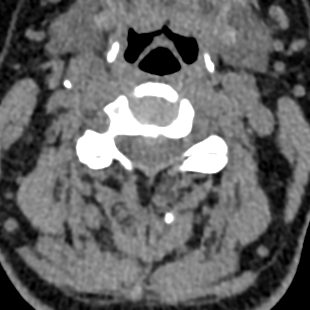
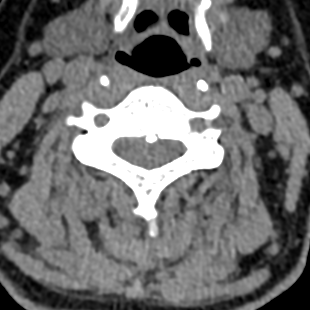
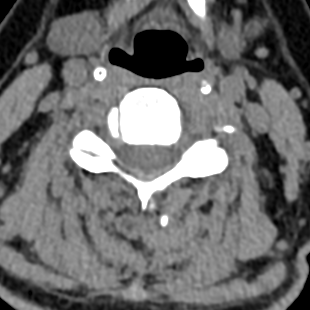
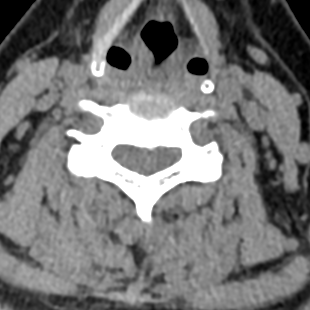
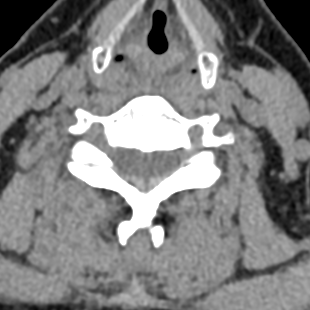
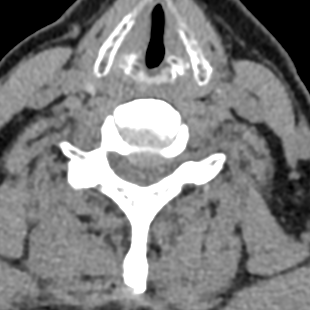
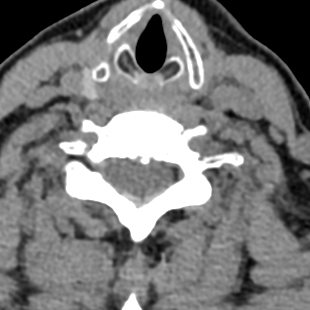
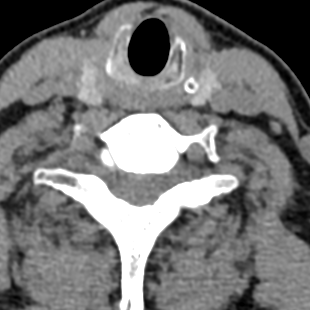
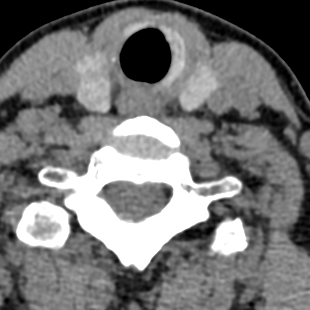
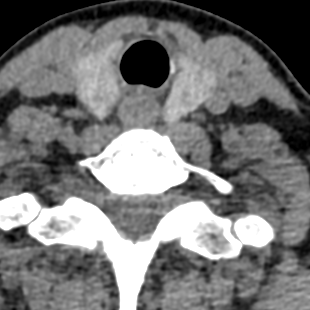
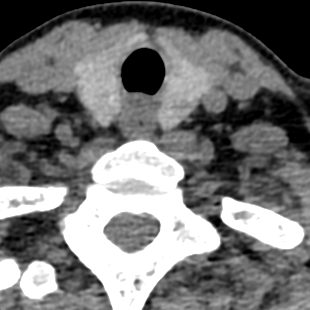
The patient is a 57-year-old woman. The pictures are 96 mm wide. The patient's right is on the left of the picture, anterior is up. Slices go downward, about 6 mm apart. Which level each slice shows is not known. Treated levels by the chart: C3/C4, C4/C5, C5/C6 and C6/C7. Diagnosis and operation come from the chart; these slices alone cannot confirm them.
{"study": "axial CT", "clinical_diagnosis": "spondylosis of the cervical spine", "operation": "anterior cervical discectomy and fusion"}